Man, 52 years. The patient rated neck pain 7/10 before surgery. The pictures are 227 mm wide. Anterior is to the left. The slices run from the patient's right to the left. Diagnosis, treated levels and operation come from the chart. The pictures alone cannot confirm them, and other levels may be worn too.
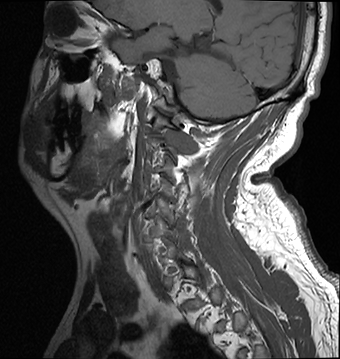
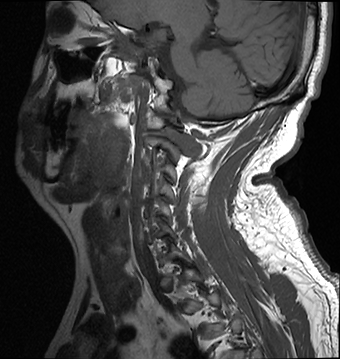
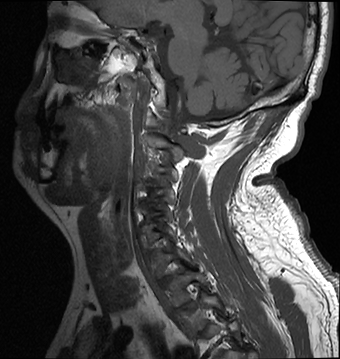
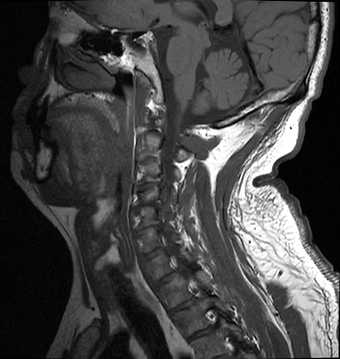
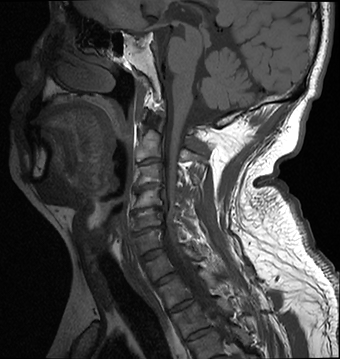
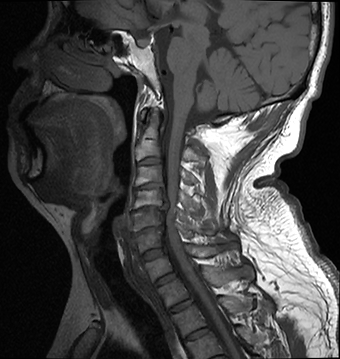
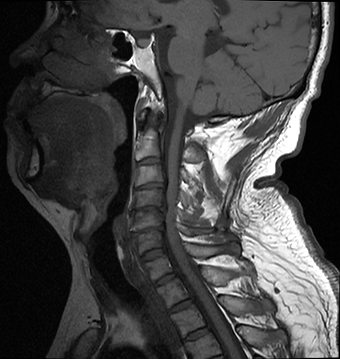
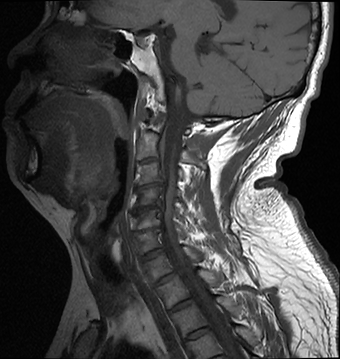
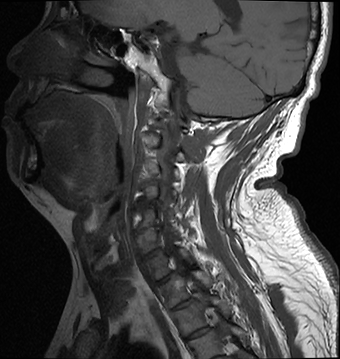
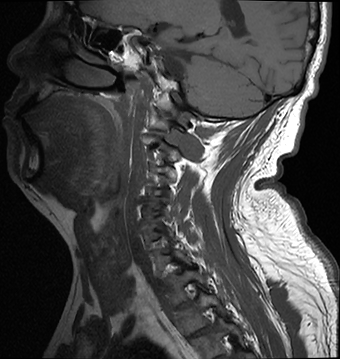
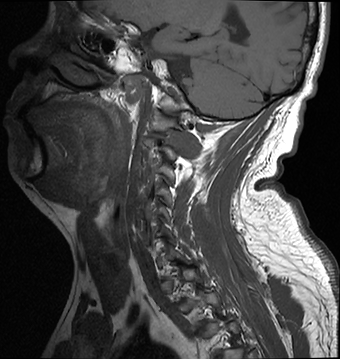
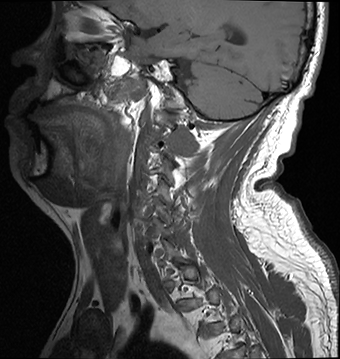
- This is a T1-weighted MRI in the sagittal plane of the neck.
- Clinical diagnosis: symptomatic cervical spondylosis.
- Surgery treated C4/C5 and C5/C6.
- The patient went on to anterior cervical corpectomy and fusion (ACCF) of C5, which treats C4/C5 and C5/C6.